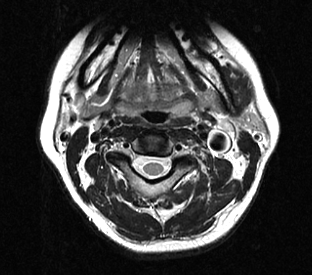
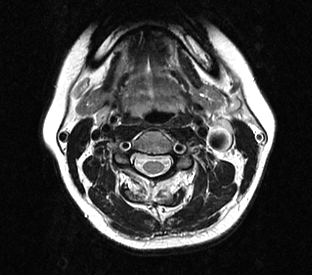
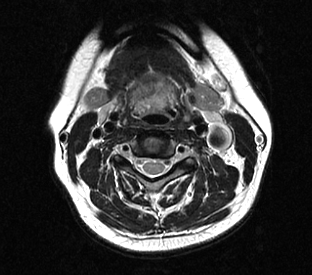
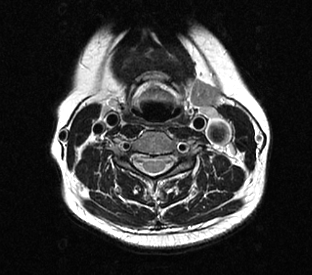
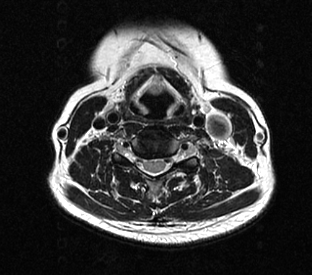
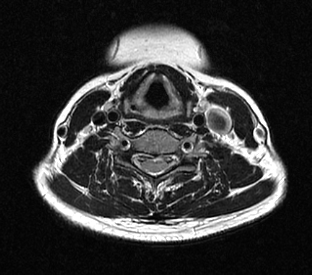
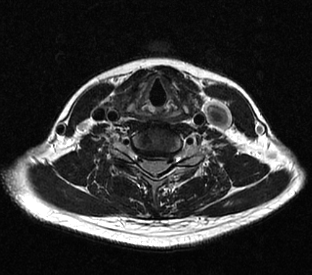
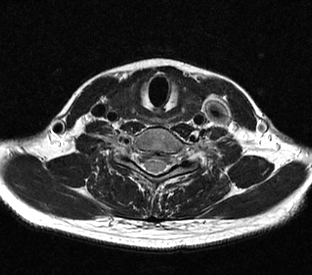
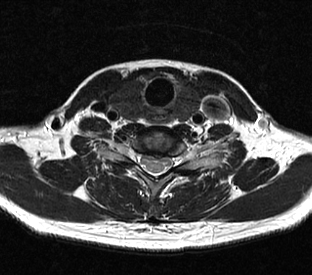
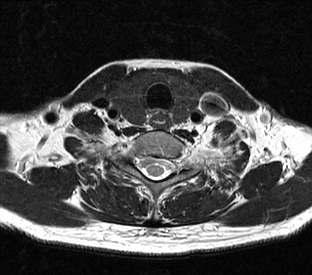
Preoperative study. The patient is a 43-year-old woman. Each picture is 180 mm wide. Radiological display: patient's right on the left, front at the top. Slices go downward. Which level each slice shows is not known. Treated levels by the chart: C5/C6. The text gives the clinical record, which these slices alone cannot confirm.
{"study": "transverse T2 MRI", "clinical_diagnosis": "cervical spondylosis", "operation": "anterior discectomy and fusion"}